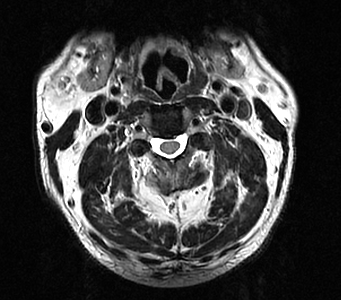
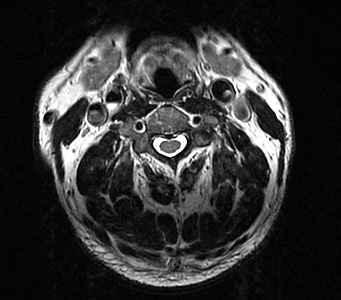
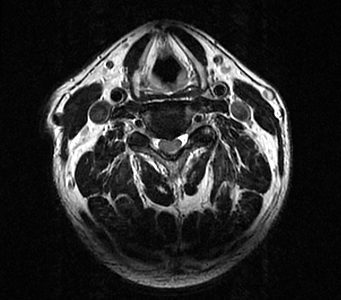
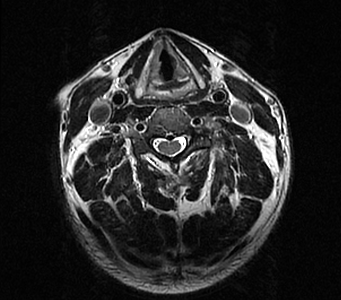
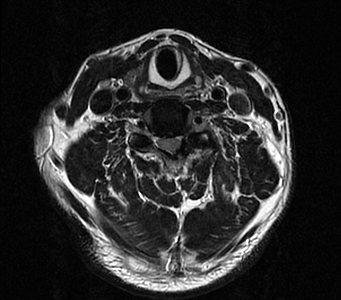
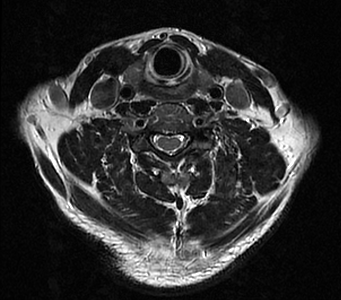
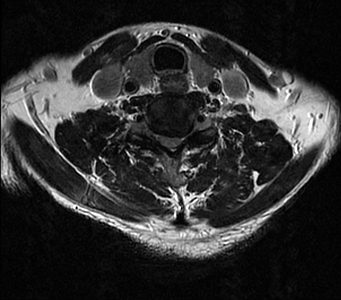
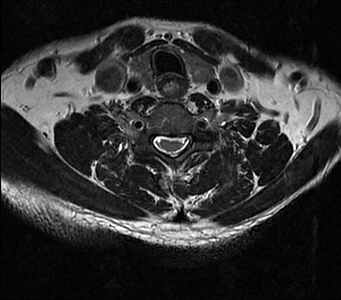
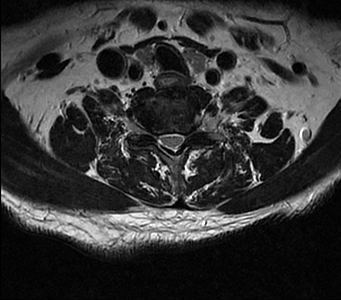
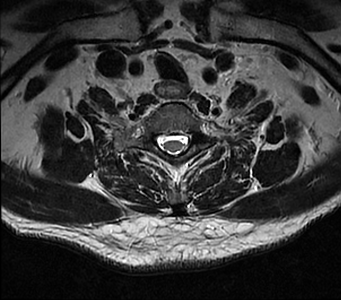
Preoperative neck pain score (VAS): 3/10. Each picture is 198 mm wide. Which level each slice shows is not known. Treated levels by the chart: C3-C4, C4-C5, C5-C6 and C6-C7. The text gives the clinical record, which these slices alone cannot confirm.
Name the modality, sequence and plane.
Cervical spine, T2-weighted MRI in the axial plane.
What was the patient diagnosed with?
Spondylosis of the cervical spine.
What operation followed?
Surgery was anterior cervical discectomy and fusion (ACDF).